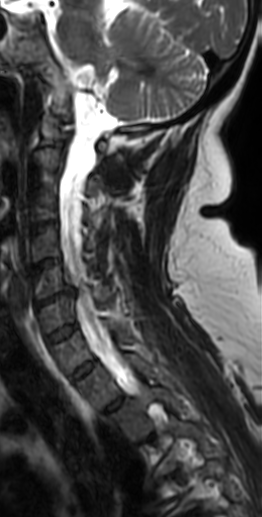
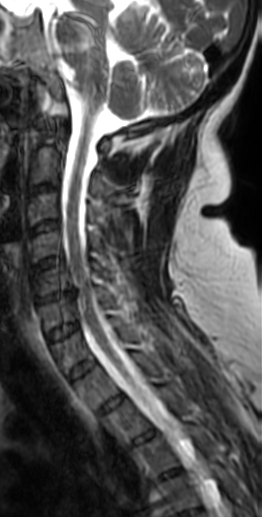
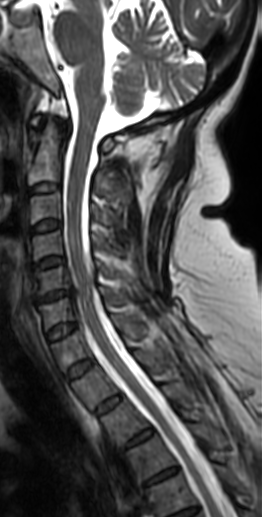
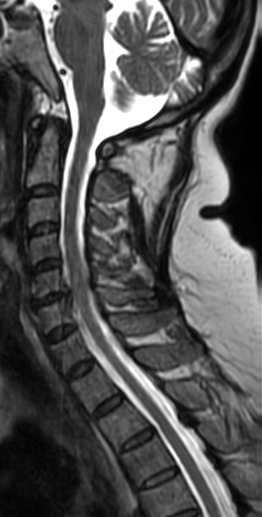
Images 1 to 4: T2-weighted MRI in the sagittal plane.
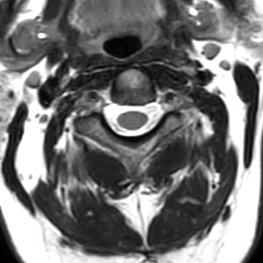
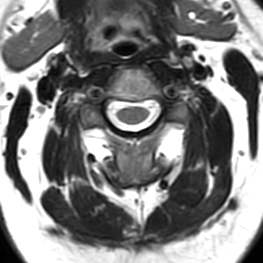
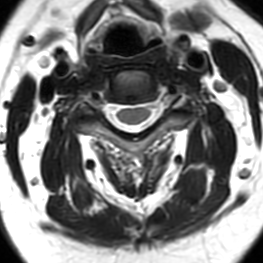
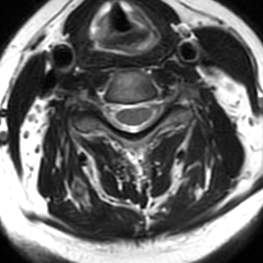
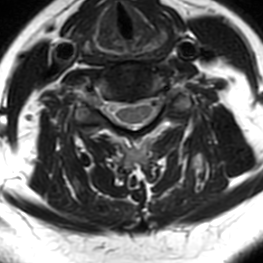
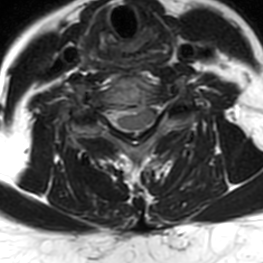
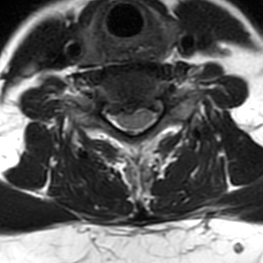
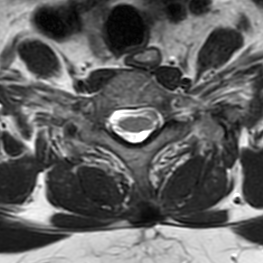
Images 5 to 12: transverse T2 MRI.
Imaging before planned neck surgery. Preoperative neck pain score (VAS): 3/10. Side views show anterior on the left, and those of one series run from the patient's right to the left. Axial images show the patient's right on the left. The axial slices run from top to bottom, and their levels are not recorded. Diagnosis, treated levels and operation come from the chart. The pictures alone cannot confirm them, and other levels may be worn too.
The patient has symptomatic cervical spondylosis. The treated level is C5-6. Surgery was anterior discectomy and fusion at C5-6.